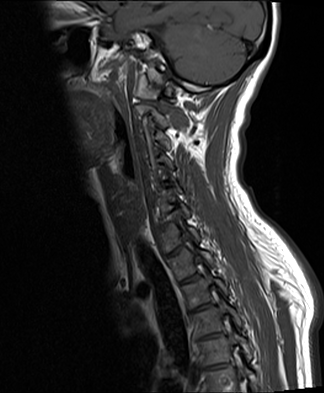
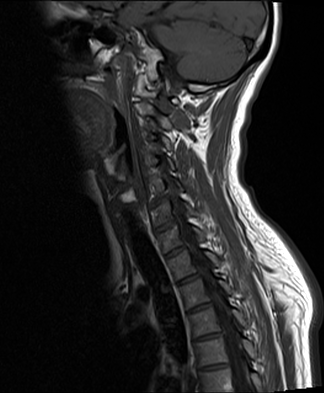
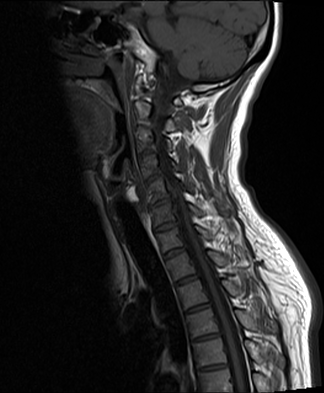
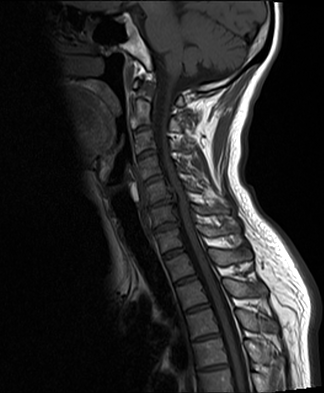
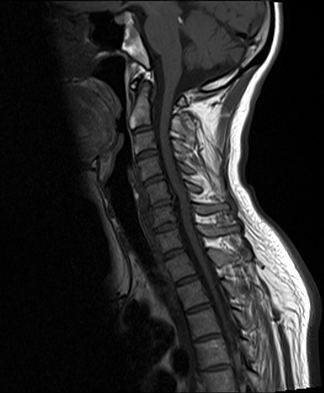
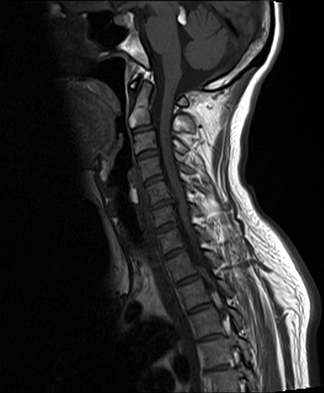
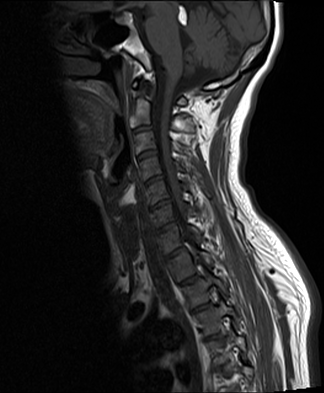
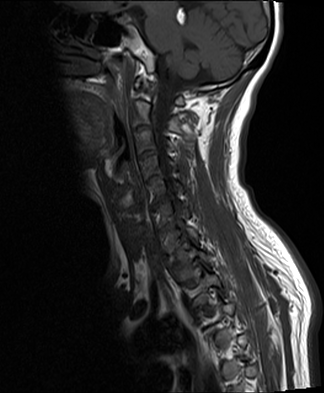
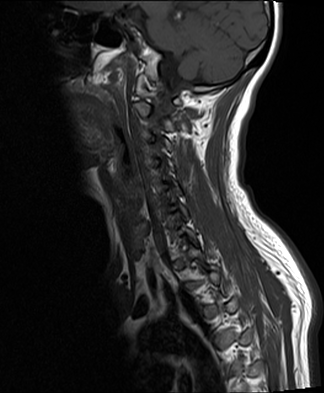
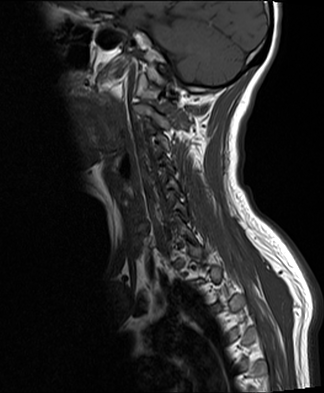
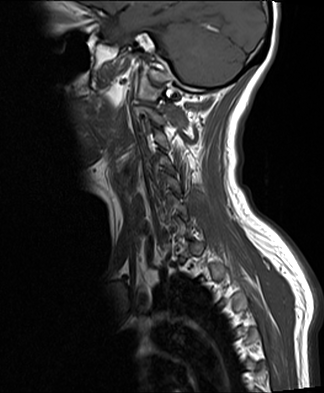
Images 1 to 11: sagittal T1-weighted MRI.
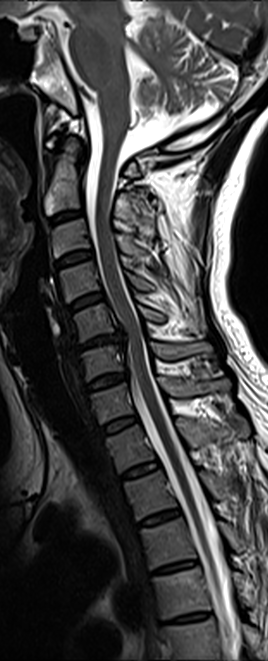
Image 12: sagittal T2-weighted MRI.
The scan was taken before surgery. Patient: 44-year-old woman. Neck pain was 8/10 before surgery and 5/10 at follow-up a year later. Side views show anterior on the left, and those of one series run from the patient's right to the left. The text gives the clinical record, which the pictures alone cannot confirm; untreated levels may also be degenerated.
Clinical diagnosis: spondylosis of the cervical spine. One disc level was treated: C5-C6. The patient went on to anterior discectomy and fusion at C5-C6.